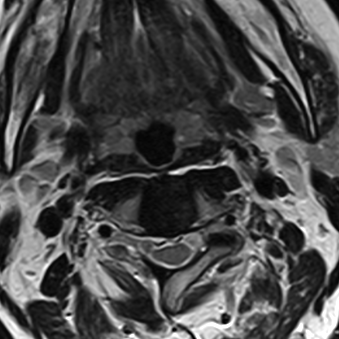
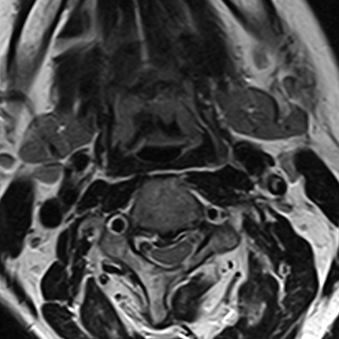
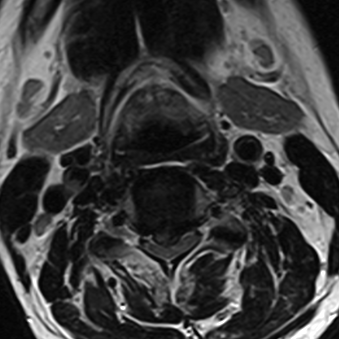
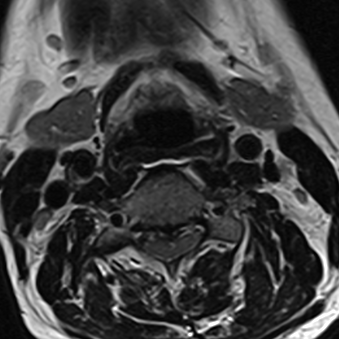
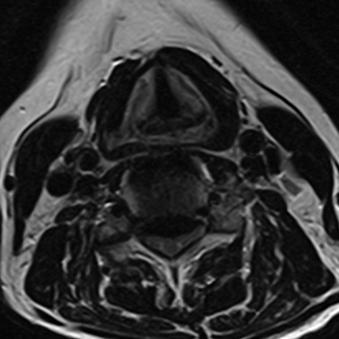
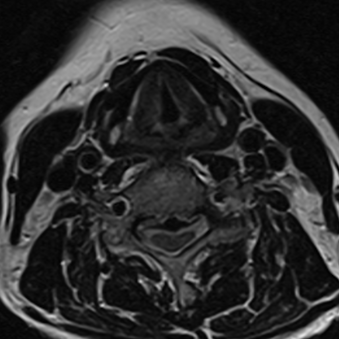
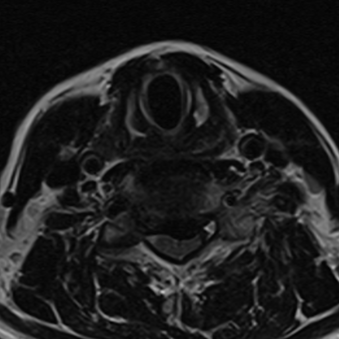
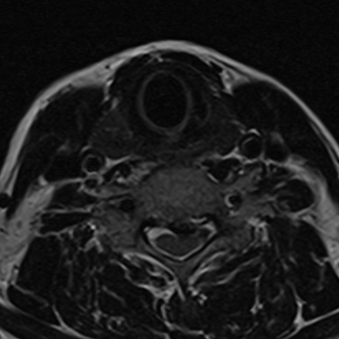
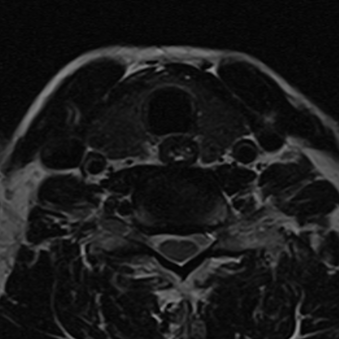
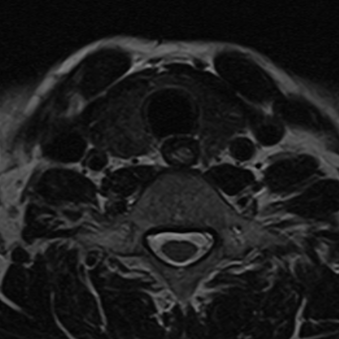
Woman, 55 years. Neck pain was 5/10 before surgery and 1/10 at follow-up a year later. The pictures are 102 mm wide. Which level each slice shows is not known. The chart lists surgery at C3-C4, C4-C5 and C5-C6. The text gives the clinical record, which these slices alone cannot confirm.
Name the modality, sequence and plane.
This is a transverse T2 MRI of the neck.
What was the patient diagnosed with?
Symptomatic cervical spondylosis.
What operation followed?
The patient went on to anterior cervical discectomy and fusion (ACDF).